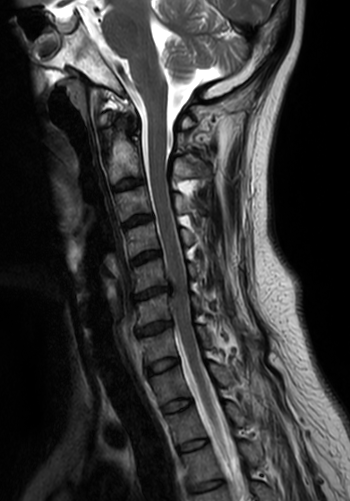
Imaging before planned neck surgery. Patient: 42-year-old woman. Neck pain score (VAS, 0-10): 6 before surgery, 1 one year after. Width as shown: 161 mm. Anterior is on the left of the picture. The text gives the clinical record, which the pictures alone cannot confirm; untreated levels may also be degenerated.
This is a T2-weighted MRI in the sagittal plane of the neck. Diagnosis: mixed cervical spondylotic myelopathy and radiculopathy. The treated levels are C5-C6 and C6-C7. Treatment: ACDF, C5-C6 and C6-C7.